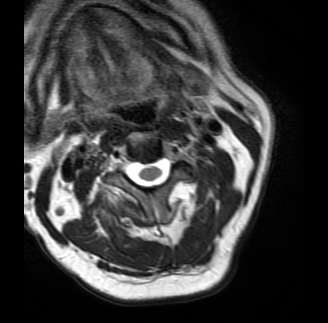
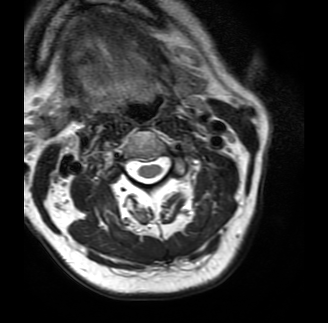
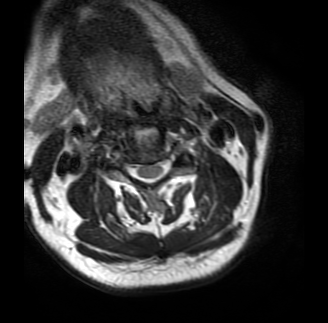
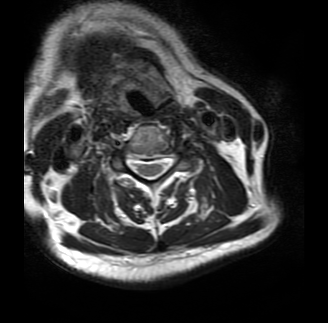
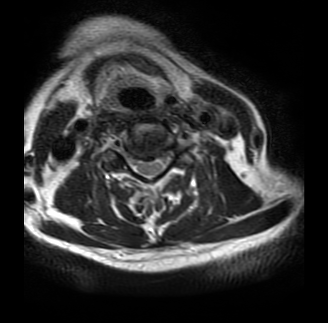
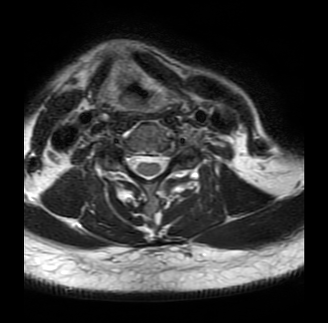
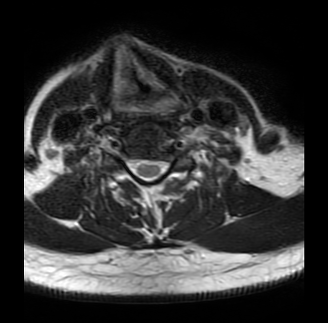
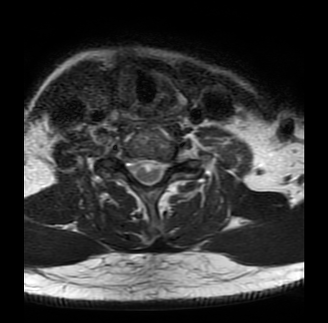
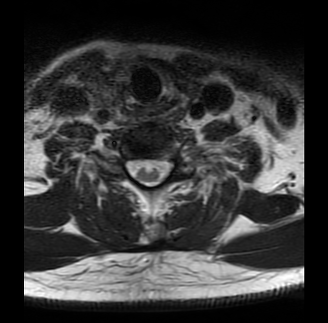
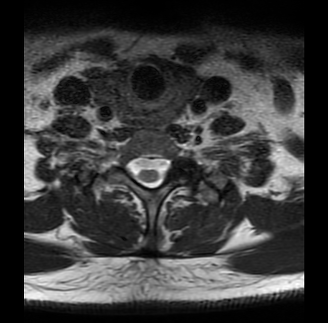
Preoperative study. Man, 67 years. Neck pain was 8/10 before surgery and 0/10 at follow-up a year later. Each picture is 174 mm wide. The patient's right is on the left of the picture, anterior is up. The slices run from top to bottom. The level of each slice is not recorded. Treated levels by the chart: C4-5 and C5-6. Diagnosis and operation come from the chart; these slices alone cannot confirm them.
- This is an axial T2-weighted MRI of the neck.
- The clinical diagnosis was cervical spondylosis.
- The patient went on to anterior cervical discectomy and fusion (ACDF).